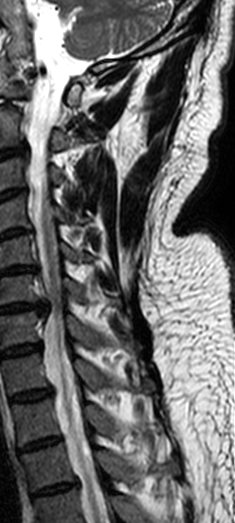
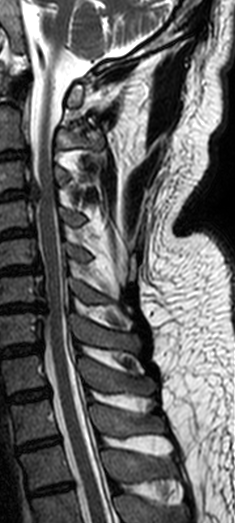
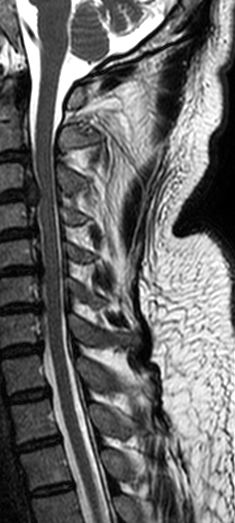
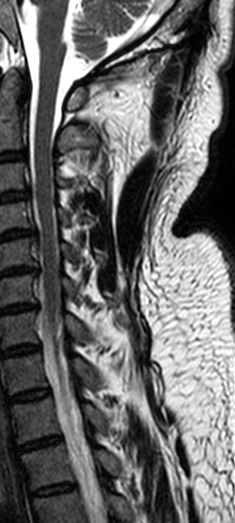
Images 1 to 4: T2-weighted MRI in the sagittal plane.
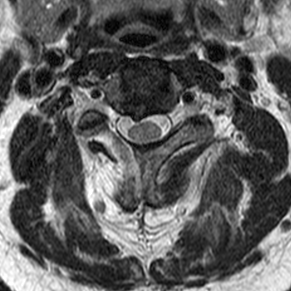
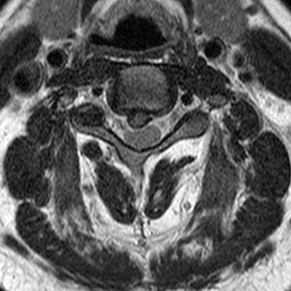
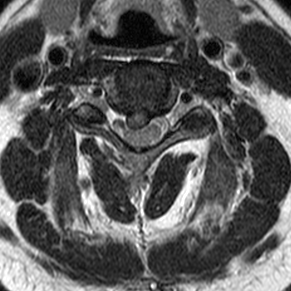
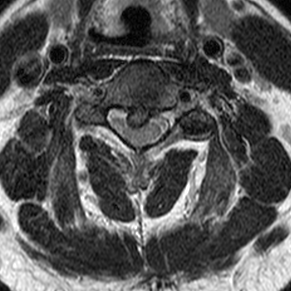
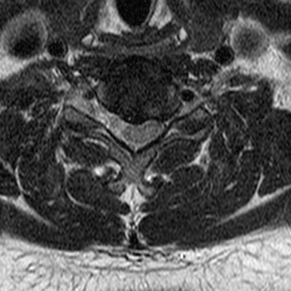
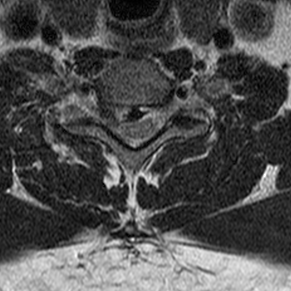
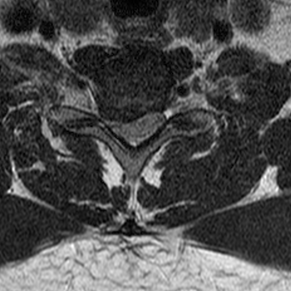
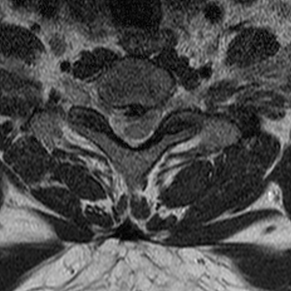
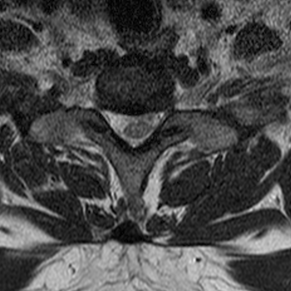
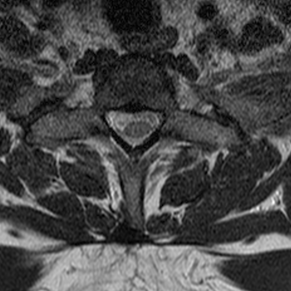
Images 5 to 14: T2-weighted MRI in the axial plane.
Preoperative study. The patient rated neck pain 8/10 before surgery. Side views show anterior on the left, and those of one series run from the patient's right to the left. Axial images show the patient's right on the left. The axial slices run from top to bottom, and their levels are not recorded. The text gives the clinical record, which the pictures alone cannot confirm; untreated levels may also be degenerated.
The clinical diagnosis was cervical spondylosis. Surgery treated C3-C4, C4-C5, C5-C6 and C6-C7.